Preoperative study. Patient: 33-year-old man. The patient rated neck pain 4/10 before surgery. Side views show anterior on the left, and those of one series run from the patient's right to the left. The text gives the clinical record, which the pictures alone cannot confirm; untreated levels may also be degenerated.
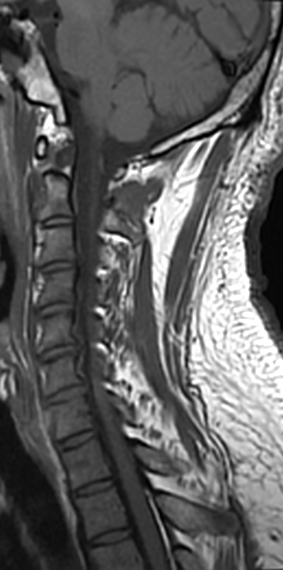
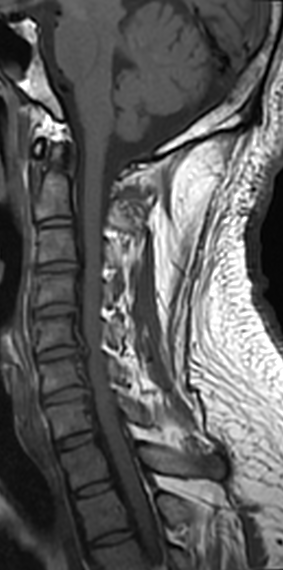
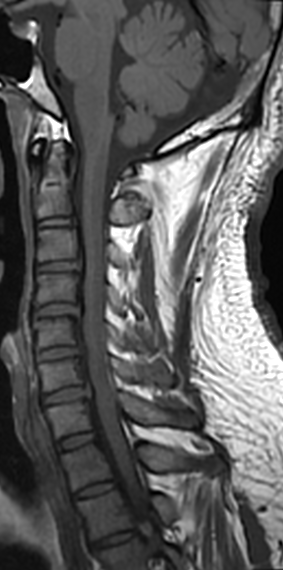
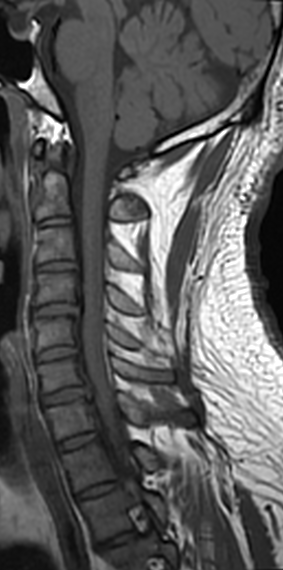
Images 1 to 4: sagittal T1-weighted MRI.
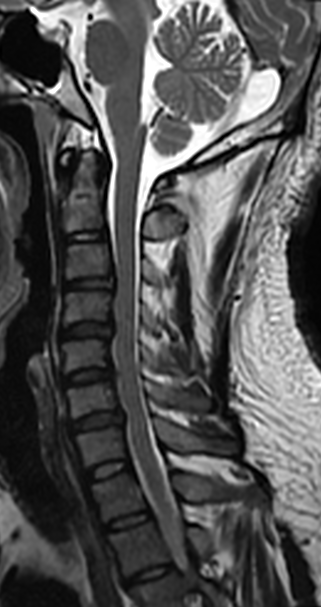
Image 5: T2-weighted MRI in the sagittal plane.
Clinical diagnosis: spondylosis of the cervical spine. The treated levels are C5-C6 and C6-C7. The patient went on to anterior cervical discectomy and fusion at C5-C6 and C6-C7.